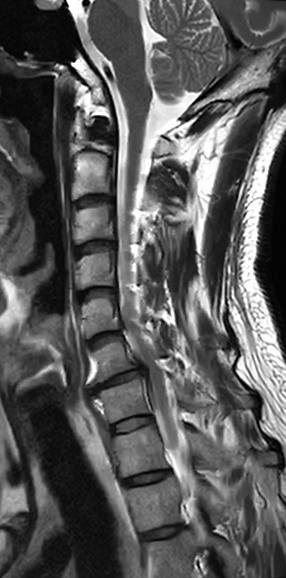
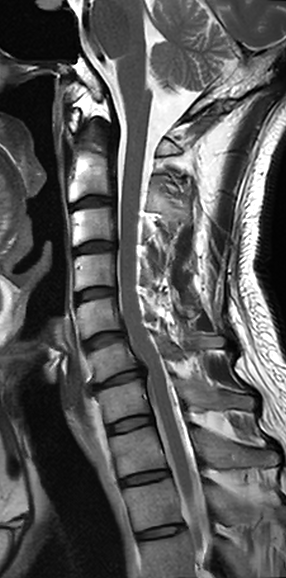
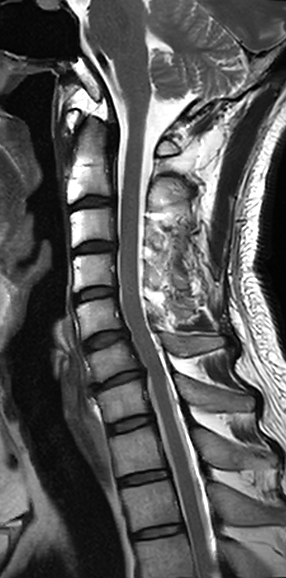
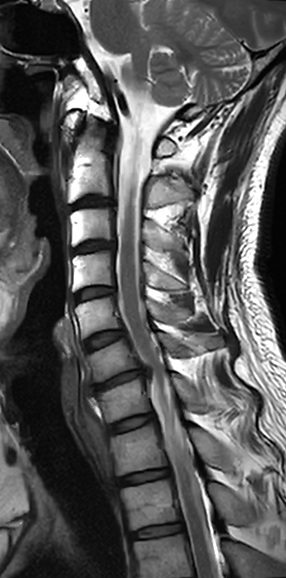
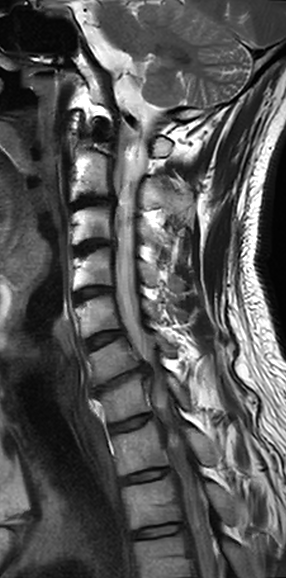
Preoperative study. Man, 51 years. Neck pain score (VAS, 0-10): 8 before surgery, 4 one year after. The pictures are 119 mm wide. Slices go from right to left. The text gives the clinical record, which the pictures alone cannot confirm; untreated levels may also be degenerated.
Cervical spine, T2-weighted MRI in the sagittal plane. Diagnosis: cervical spondylosis. The treated levels are C5-6 and C6-7. Surgery was ACDF at C5-6 and C6-7.